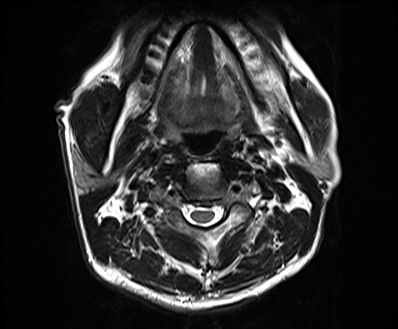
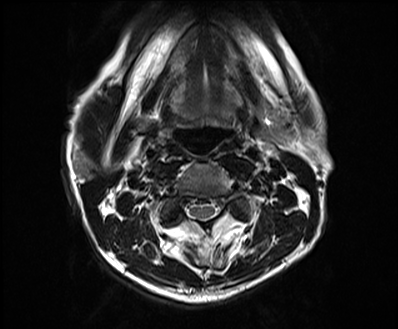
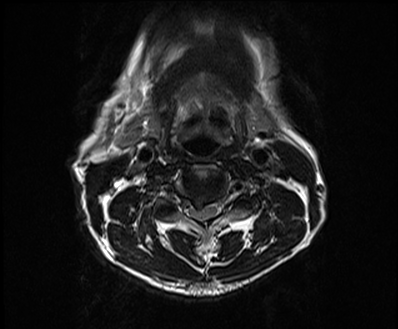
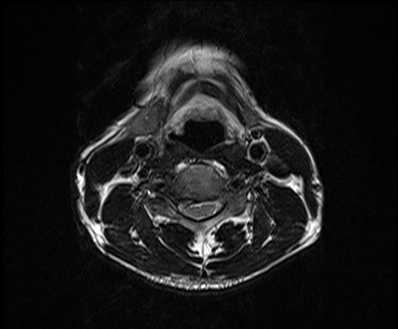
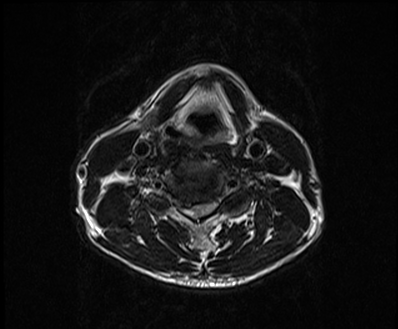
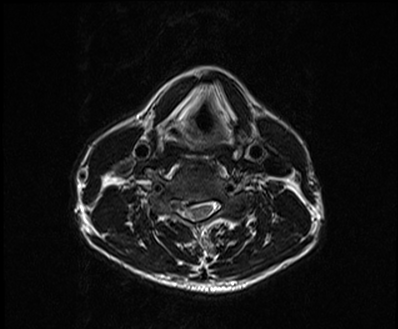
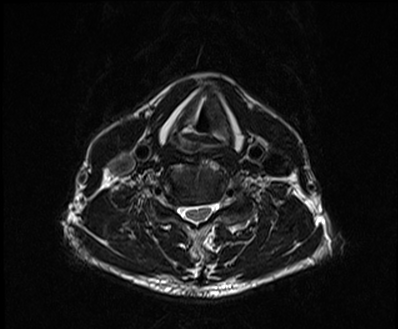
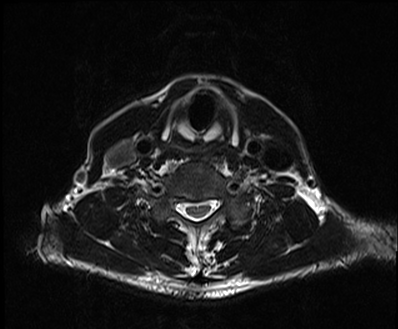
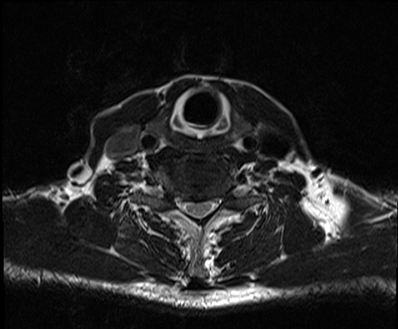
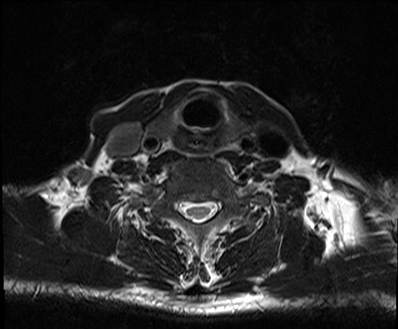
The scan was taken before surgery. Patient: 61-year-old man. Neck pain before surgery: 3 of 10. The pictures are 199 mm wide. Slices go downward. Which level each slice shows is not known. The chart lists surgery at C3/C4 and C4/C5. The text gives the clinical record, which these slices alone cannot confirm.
T2-weighted MRI in the axial plane of the cervical spine. The patient has spondylosis of the cervical spine. The patient went on to anterior cervical discectomy and fusion (ACDF).